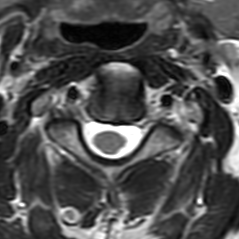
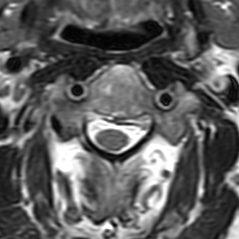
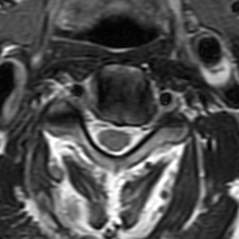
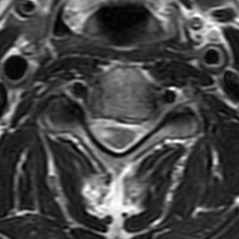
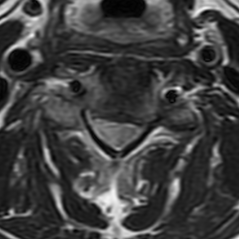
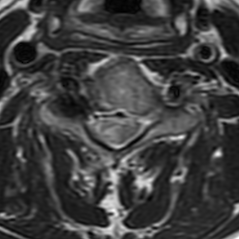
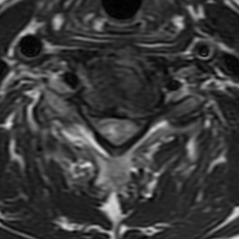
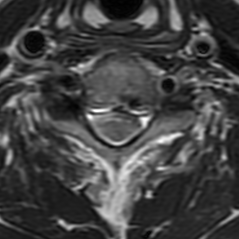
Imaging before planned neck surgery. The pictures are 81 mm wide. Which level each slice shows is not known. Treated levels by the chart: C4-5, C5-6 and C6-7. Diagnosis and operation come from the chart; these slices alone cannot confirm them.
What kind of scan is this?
Cervical spine, axial T2-weighted MRI.
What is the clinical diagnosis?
Spondylosis of the cervical spine.
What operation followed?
Treatment: anterior cervical discectomy and fusion (ACDF).